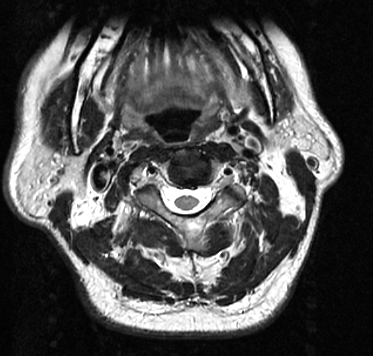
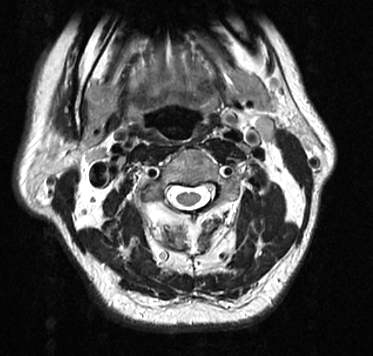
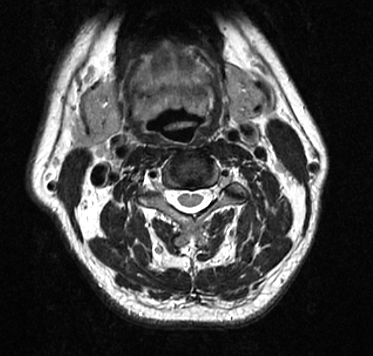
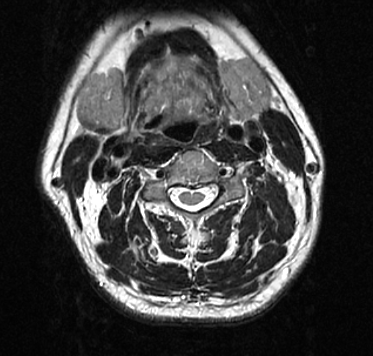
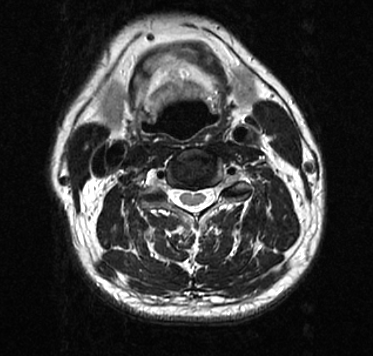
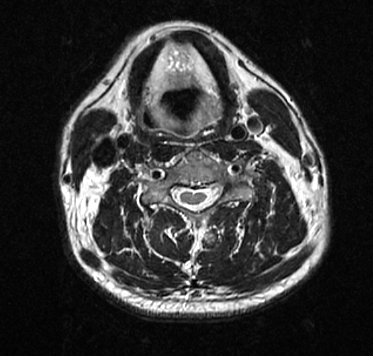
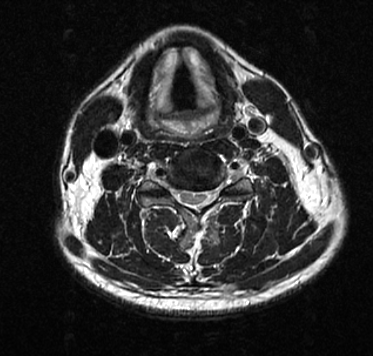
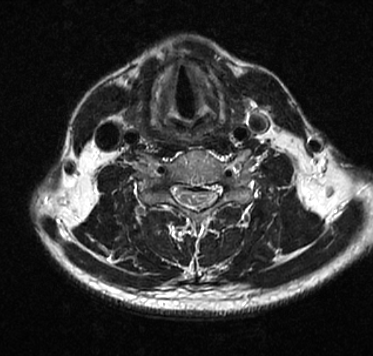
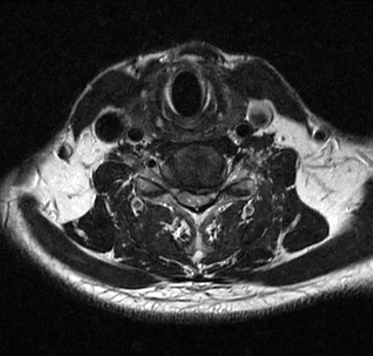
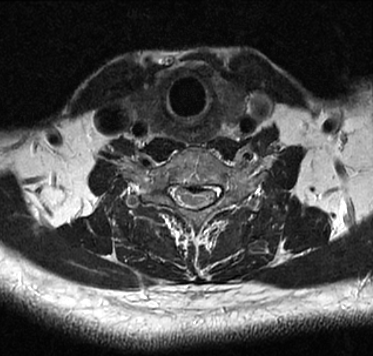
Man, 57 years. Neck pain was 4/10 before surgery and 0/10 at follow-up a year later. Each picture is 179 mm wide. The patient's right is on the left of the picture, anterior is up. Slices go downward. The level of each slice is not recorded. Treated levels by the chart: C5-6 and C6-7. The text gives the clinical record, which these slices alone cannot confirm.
- This is an axial T2-weighted MRI of the neck.
- Clinical diagnosis: symptomatic cervical spondylosis.
- Treatment: anterior cervical discectomy and fusion (ACDF).